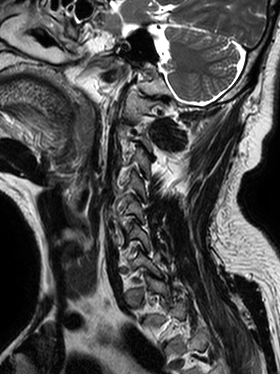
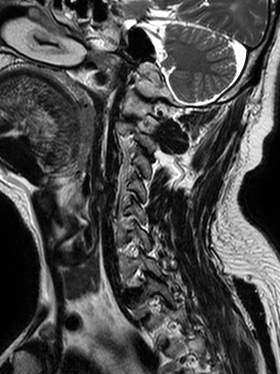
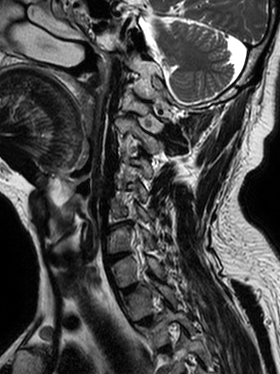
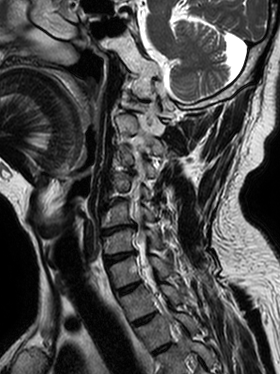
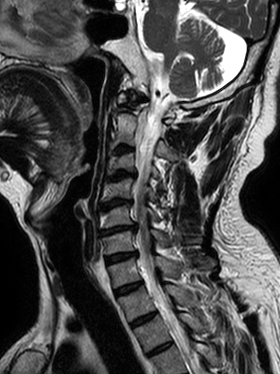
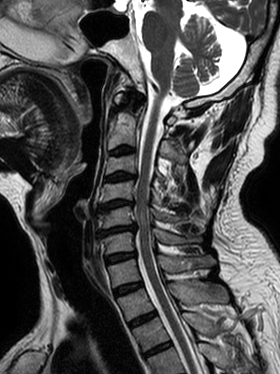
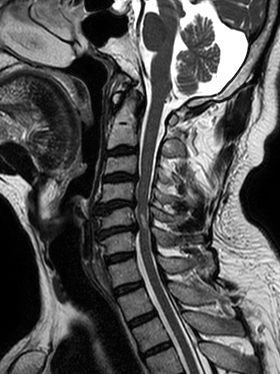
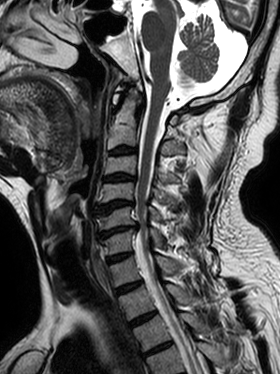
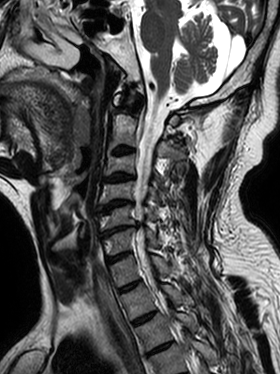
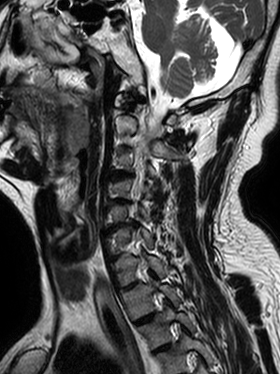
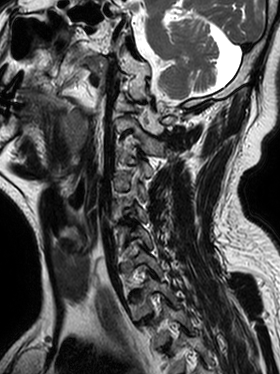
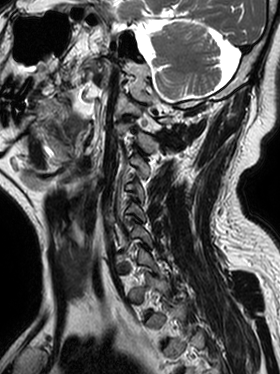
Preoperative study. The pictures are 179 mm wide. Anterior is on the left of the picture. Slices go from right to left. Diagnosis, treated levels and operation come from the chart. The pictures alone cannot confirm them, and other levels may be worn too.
Cervical spine, sagittal T2-weighted MRI. Diagnosis: spondylosis of the cervical spine. The treated level is C5-6. The patient went on to anterior cervical discectomy and fusion at C5-6.